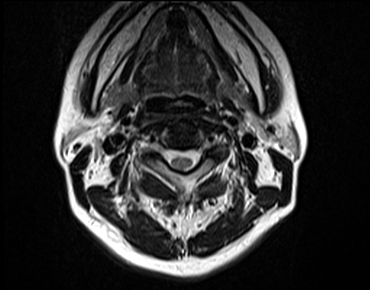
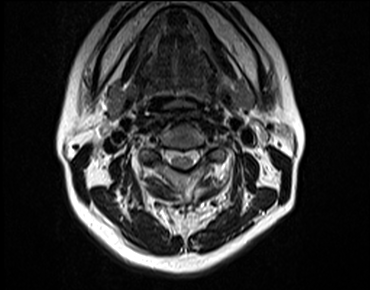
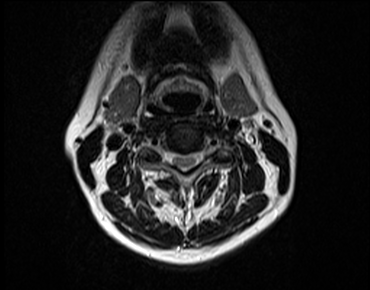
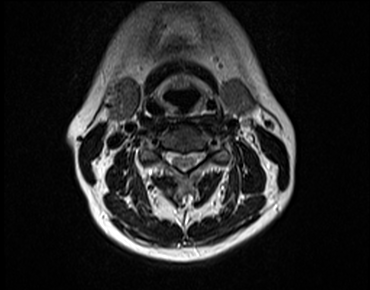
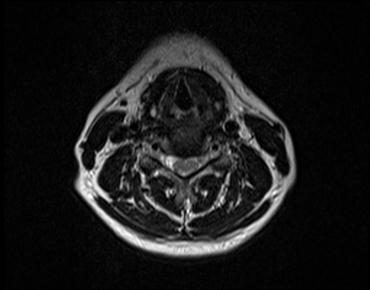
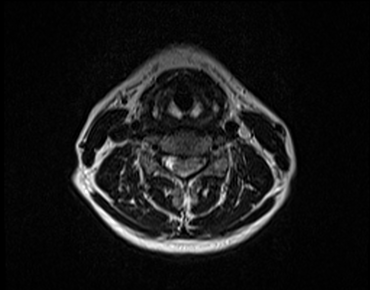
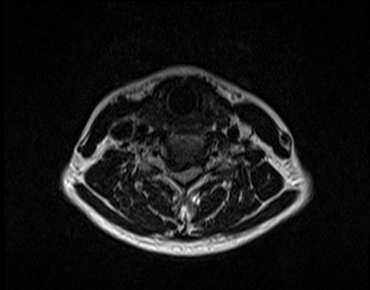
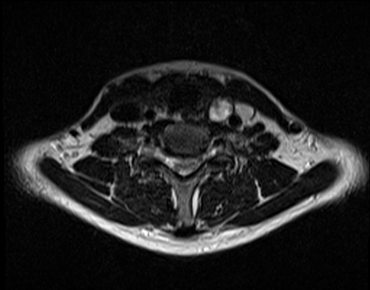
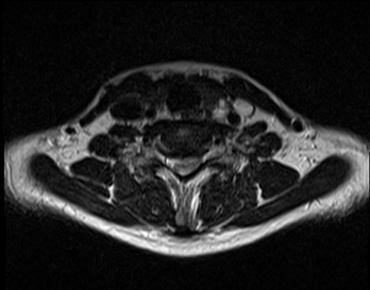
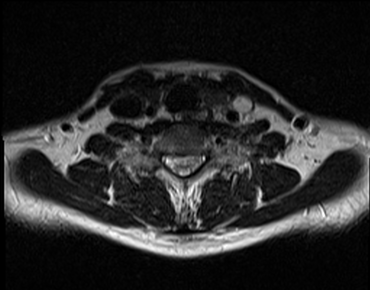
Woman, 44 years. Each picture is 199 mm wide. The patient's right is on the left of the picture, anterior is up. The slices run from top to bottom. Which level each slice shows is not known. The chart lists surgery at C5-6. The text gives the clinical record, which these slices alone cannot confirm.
Study: Cervical spine, T2-weighted MRI in the axial plane.
Diagnosis: cervical spondylosis. Treatment: anterior cervical discectomy and fusion (ACDF).